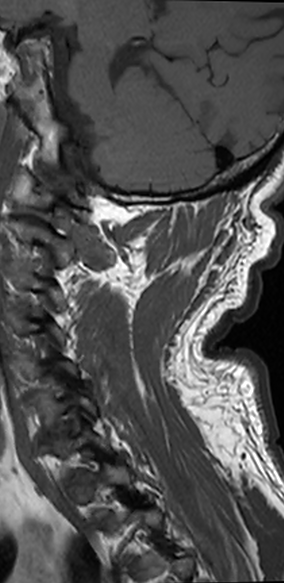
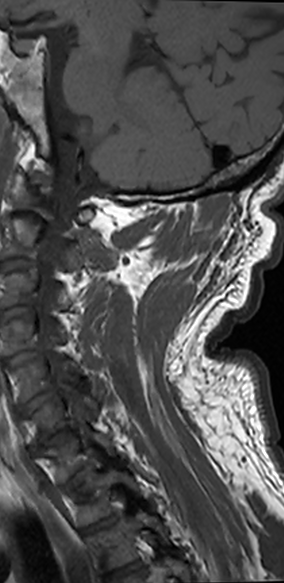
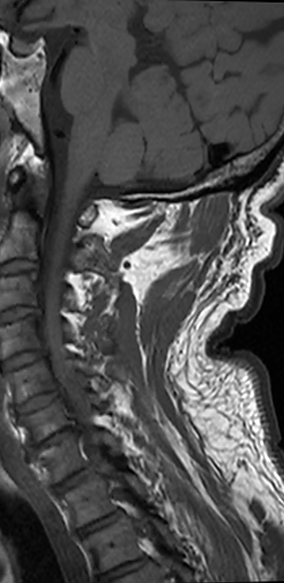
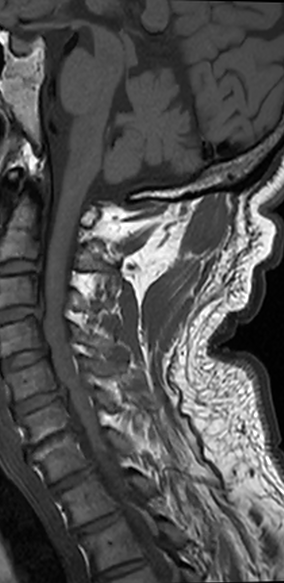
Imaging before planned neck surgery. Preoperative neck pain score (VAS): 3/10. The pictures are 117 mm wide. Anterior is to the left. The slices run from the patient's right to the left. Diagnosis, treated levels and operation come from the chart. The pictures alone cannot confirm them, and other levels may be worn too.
This is a sagittal T1-weighted MRI of the neck. The clinical diagnosis was cervical spondylosis. Four disc levels were treated: C3-C4, C4-C5, C5-C6 and C6-C7. The patient went on to anterior cervical discectomy and fusion at C3-C4, C4-C5, C5-C6 and C6-C7.